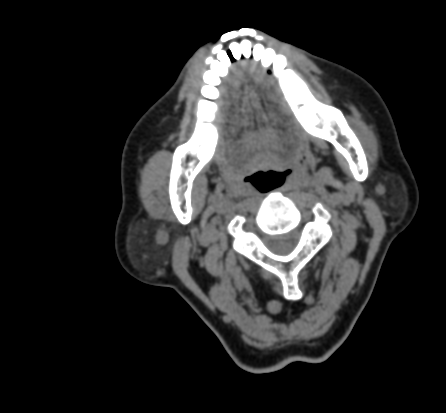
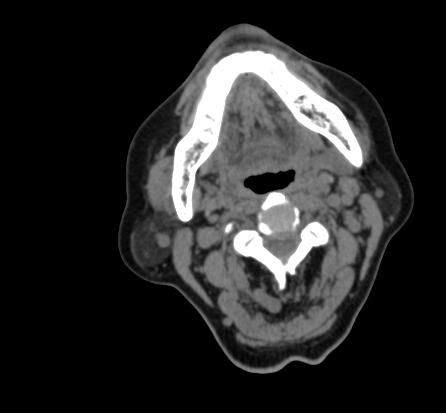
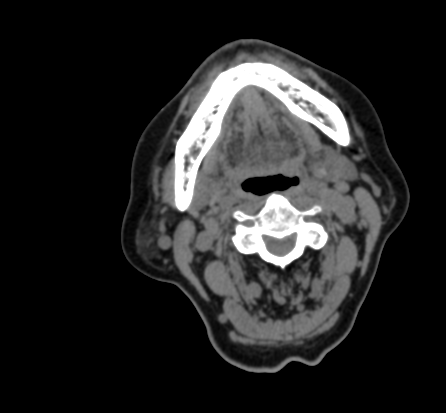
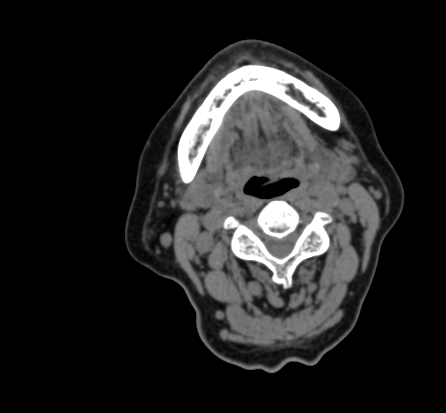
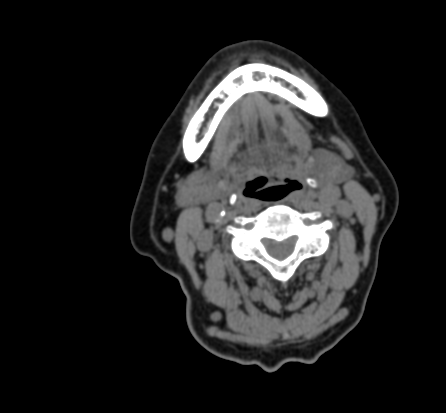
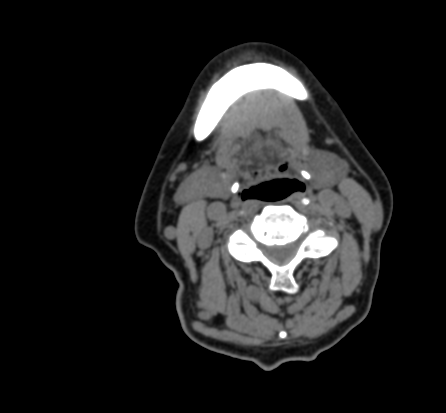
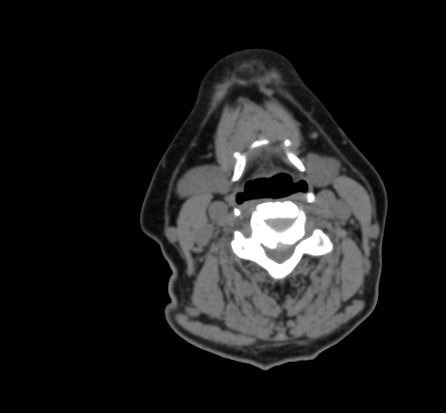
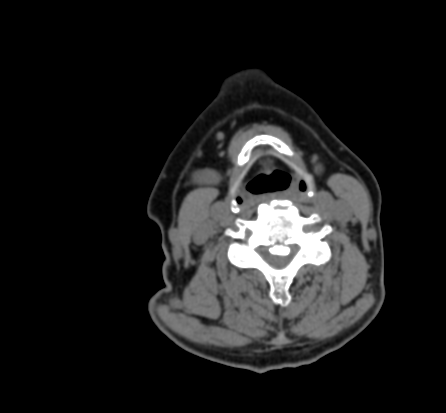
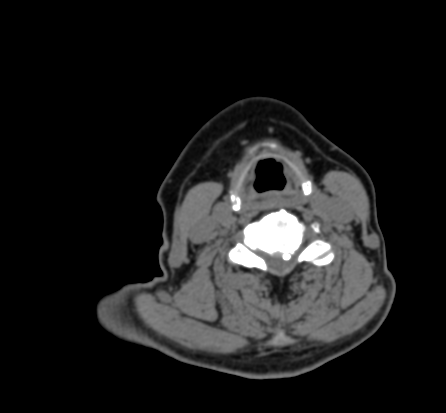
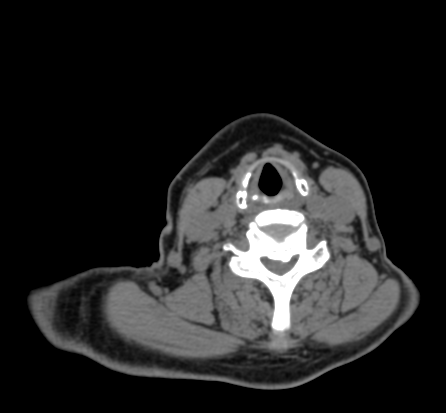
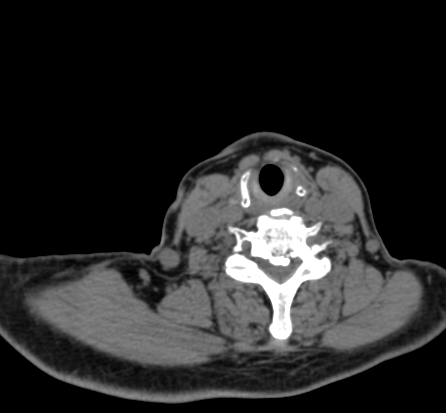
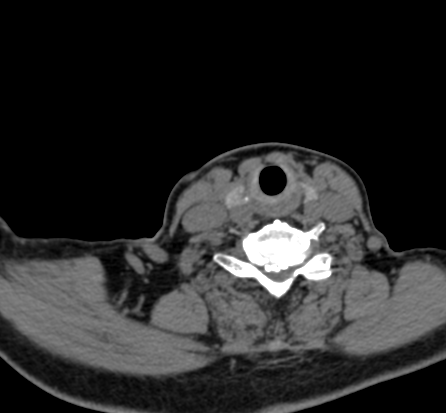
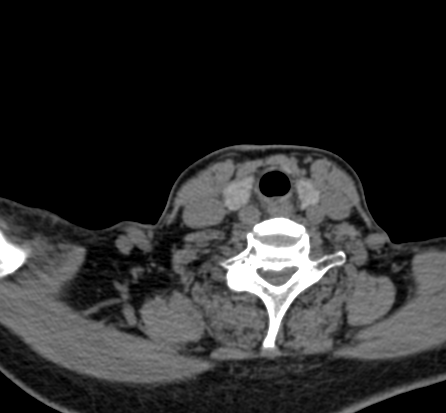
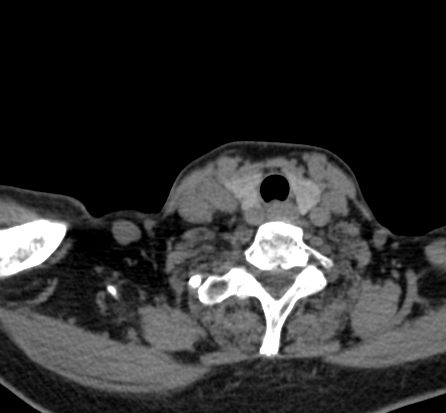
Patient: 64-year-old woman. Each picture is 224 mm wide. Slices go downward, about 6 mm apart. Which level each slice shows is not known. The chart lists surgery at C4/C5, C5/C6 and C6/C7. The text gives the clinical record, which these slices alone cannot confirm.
{"study": "transverse CT", "clinical_diagnosis": "cervical spondylosis", "operation": "anterior discectomy and fusion"}